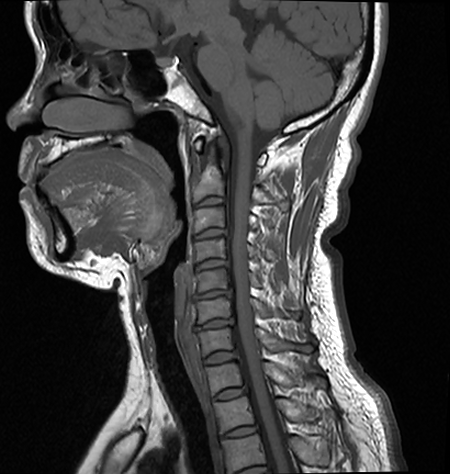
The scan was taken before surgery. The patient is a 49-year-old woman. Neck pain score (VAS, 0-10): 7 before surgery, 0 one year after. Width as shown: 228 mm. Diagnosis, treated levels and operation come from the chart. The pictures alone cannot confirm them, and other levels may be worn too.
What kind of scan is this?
This is a T1-weighted MRI in the sagittal plane of the neck.
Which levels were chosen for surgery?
C4-5, C5-6 and C6-7.
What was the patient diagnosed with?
Symptomatic cervical spondylosis.
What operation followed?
Treatment: anterior cervical discectomy and fusion, C4-5, C5-6 and C6-7.